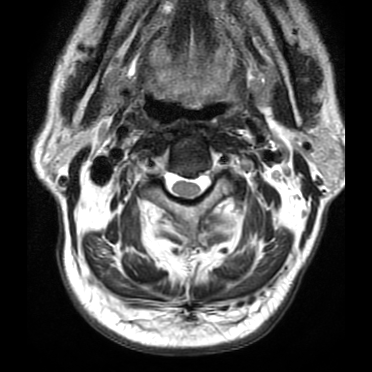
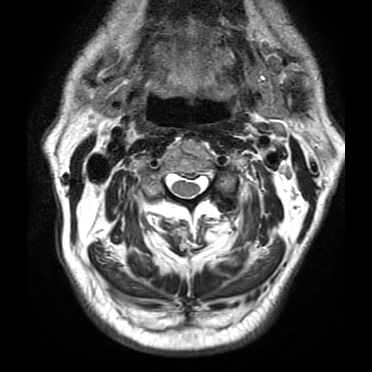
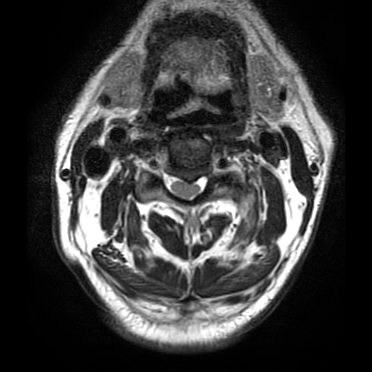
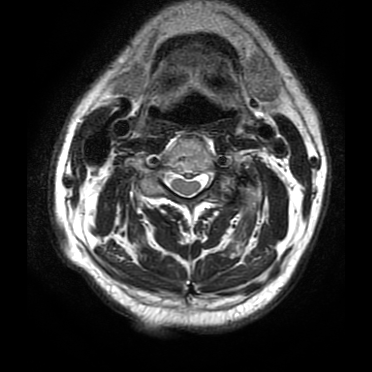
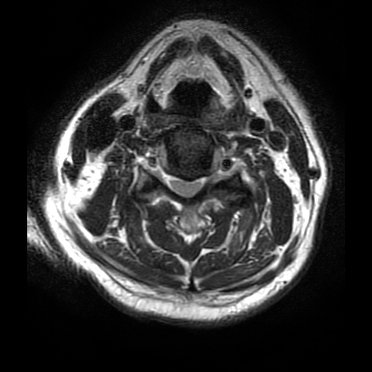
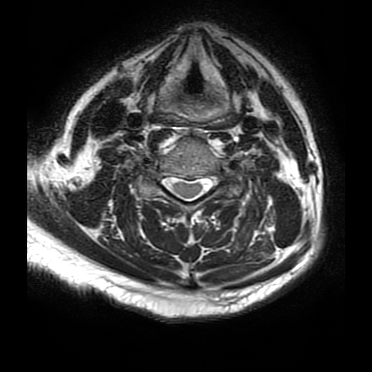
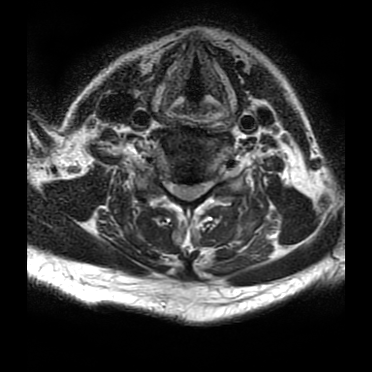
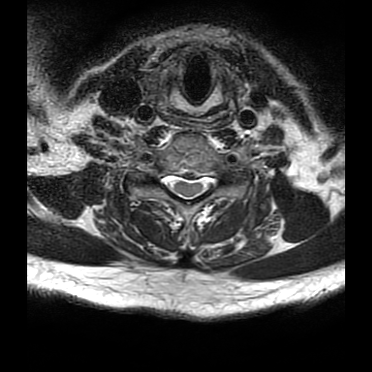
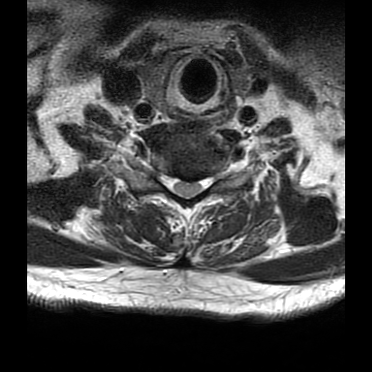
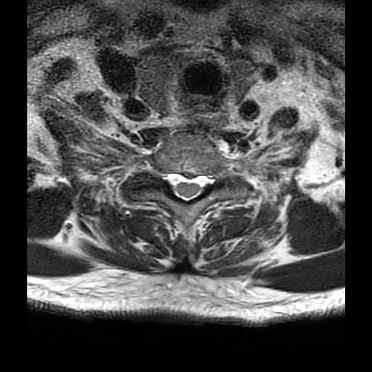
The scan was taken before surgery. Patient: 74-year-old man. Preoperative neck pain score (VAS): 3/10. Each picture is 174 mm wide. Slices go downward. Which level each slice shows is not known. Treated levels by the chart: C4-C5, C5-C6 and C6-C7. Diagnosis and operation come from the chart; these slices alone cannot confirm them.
{"study": "T2-weighted MRI in the axial plane", "clinical_diagnosis": "symptomatic cervical spondylosis", "operation": "anterior cervical discectomy and fusion (ACDF)"}